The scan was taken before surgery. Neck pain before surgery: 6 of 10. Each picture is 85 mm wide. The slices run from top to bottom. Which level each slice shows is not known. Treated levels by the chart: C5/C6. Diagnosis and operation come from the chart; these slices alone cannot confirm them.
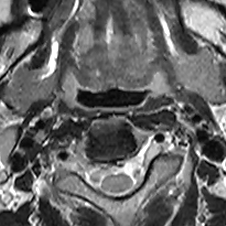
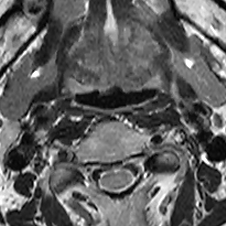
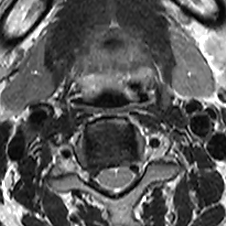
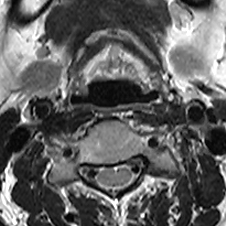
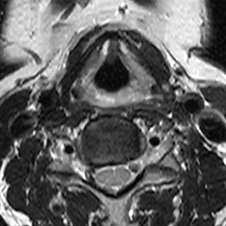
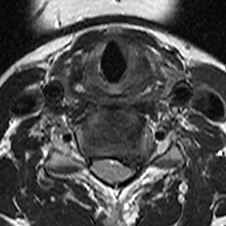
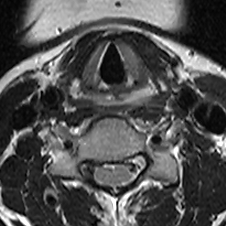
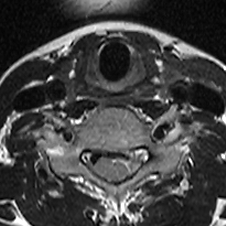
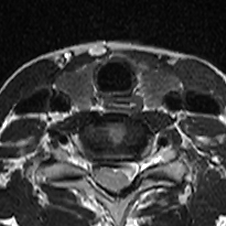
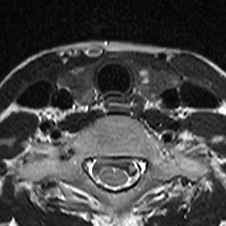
- Cervical spine, axial T2-weighted MRI.
- The patient has cervical spondylosis.
- Treatment: anterior cervical discectomy and fusion (ACDF).